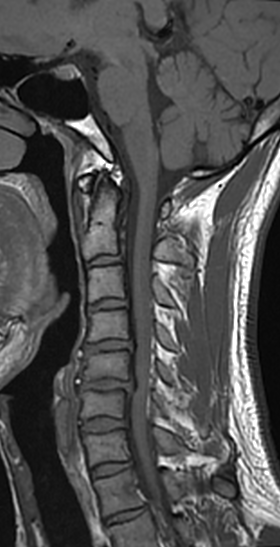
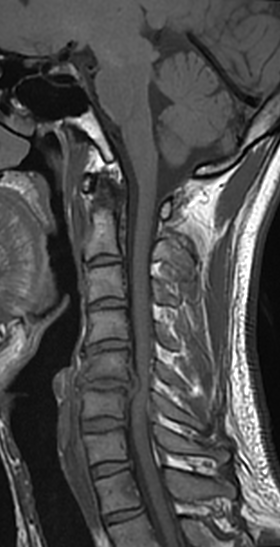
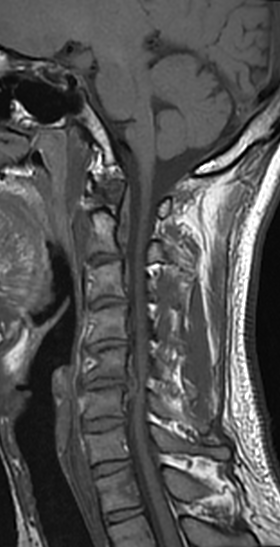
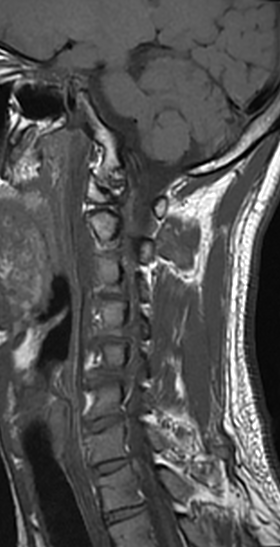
Images 1 to 4: sagittal T1-weighted MRI.
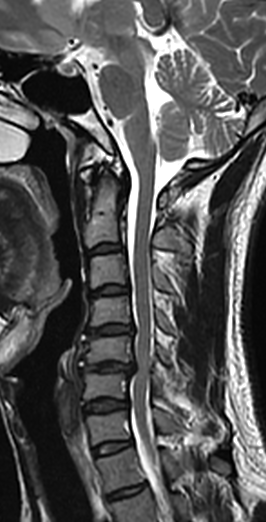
Image 5: sagittal T2-weighted MRI.
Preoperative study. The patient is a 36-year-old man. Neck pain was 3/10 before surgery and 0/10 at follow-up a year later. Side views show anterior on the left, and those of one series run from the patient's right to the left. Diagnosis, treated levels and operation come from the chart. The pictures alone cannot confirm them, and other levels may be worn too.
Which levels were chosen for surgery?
C5-C6.
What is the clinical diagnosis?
Cervical spondylosis.
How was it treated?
Treatment: anterior cervical discectomy and fusion (ACDF), C5-C6.